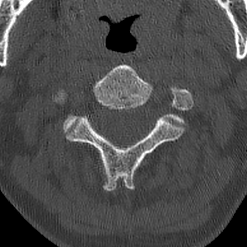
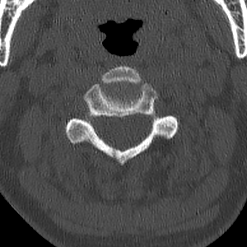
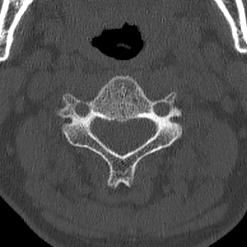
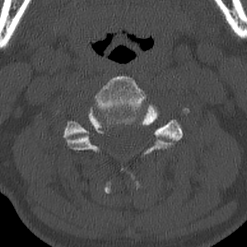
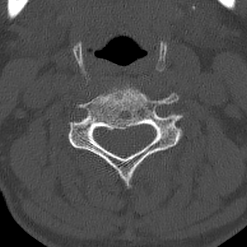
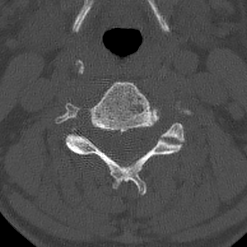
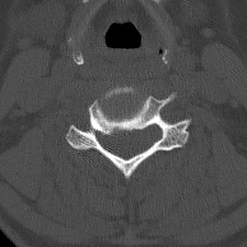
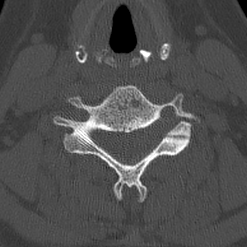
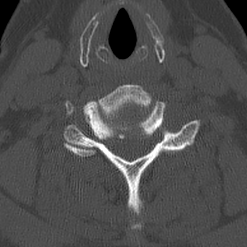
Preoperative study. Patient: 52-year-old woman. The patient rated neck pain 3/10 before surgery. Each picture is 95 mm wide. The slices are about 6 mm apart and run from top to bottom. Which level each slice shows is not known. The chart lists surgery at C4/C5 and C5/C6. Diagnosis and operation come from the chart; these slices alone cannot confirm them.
{"study": "transverse CT", "clinical_diagnosis": "symptomatic cervical spondylosis", "operation": "ACDF"}